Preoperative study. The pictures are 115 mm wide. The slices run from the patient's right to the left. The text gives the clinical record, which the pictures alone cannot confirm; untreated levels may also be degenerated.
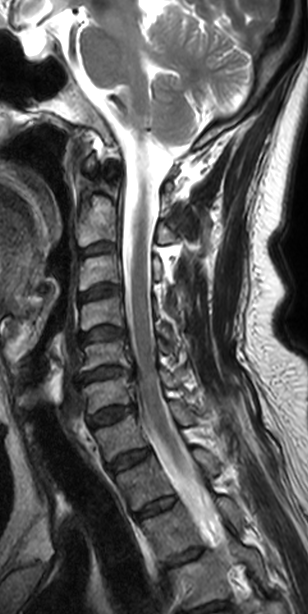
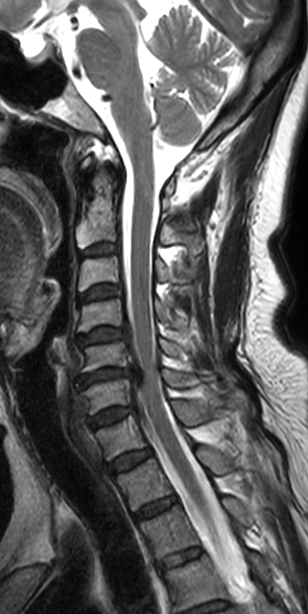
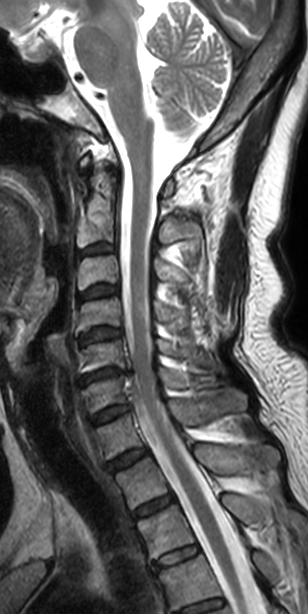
{"study": "T2-weighted MRI in the sagittal plane", "clinical_diagnosis": "spondylosis of the cervical spine", "levels": ["C5-6"], "operation": "anterior cervical discectomy and fusion (ACDF)"}